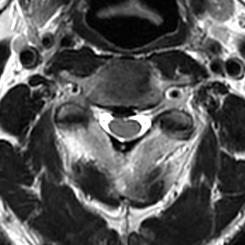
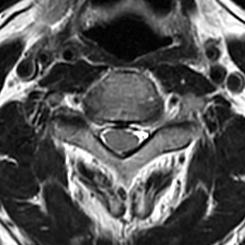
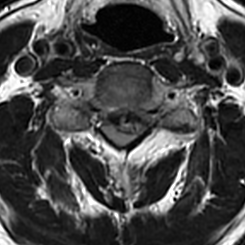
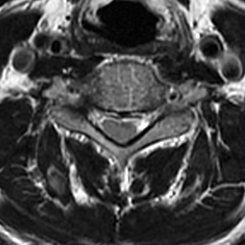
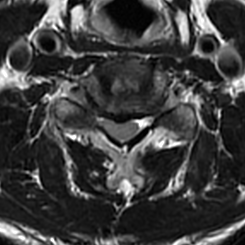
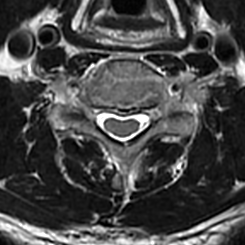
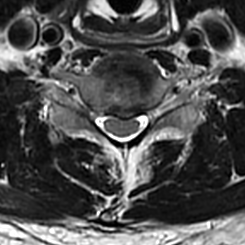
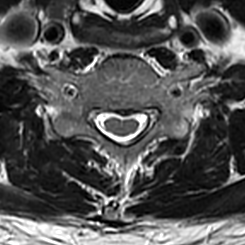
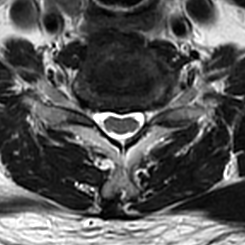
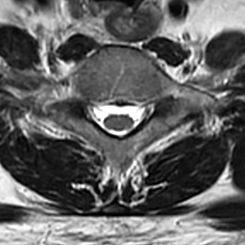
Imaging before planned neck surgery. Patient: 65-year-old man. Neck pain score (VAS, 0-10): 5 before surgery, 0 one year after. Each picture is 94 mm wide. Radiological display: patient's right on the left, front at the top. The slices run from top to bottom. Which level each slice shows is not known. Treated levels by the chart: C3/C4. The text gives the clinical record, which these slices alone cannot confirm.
This is an axial T2-weighted MRI of the neck. Clinical diagnosis: spondylosis of the cervical spine. Surgery was ACDF.